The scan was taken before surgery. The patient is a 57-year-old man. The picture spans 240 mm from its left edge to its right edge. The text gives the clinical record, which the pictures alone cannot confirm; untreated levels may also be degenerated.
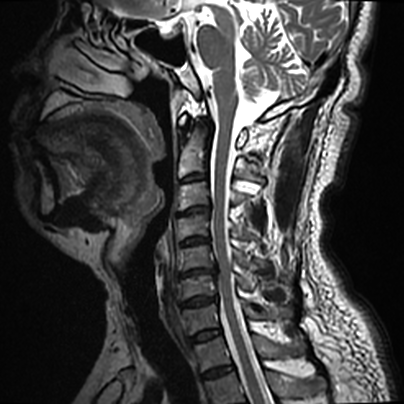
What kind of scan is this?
This is a T2-weighted MRI in the sagittal plane of the neck.
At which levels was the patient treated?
C5-6.
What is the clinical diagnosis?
Symptomatic cervical spondylosis.
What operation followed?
Treatment: ACDF, C5-6.